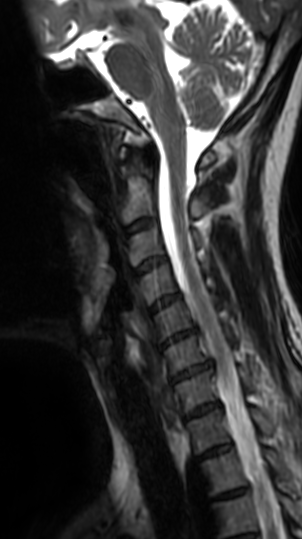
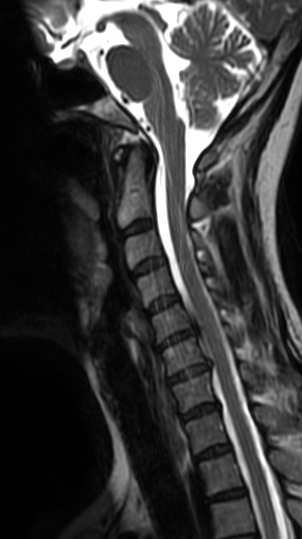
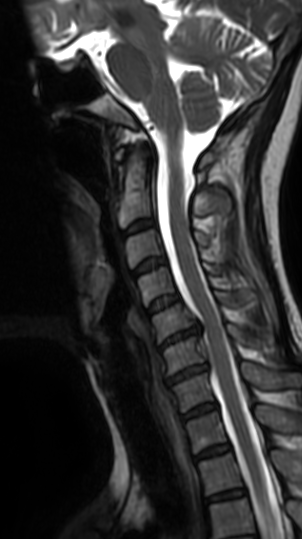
Images 1 to 3: sagittal T2-weighted MRI.
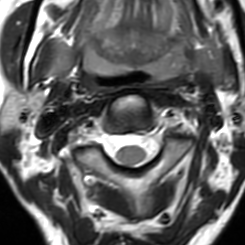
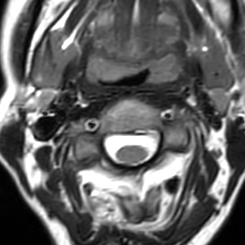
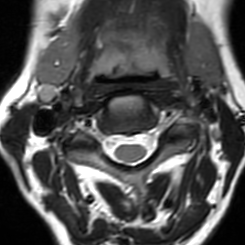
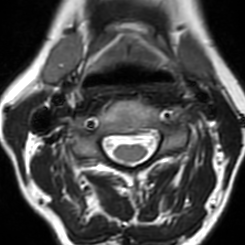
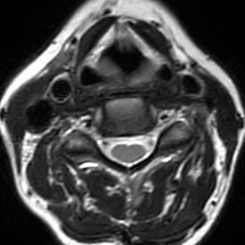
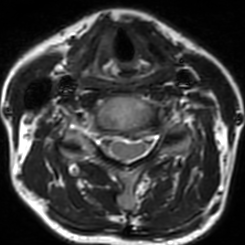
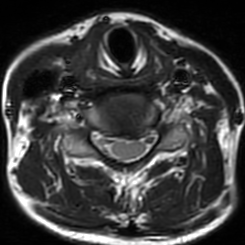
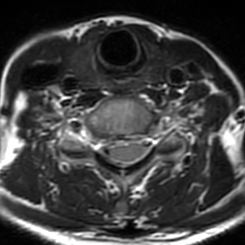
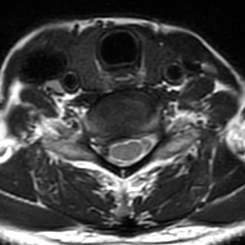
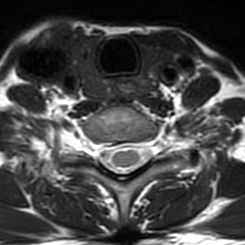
Images 4 to 13: axial T2-weighted MRI.
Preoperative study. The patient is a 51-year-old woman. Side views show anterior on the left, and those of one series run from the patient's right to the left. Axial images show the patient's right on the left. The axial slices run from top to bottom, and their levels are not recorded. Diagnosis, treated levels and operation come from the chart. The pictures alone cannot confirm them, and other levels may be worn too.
- Clinical diagnosis: spondylosis of the cervical spine.
- The treated levels are C5-6 and C6-7.